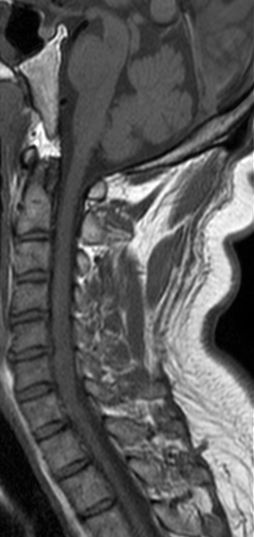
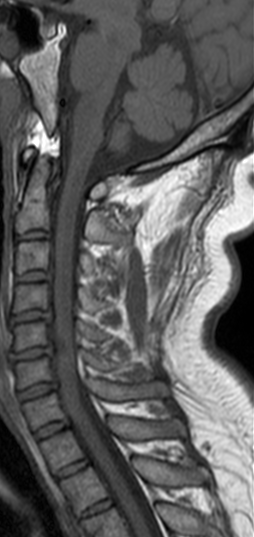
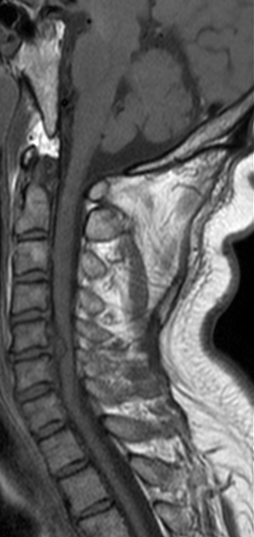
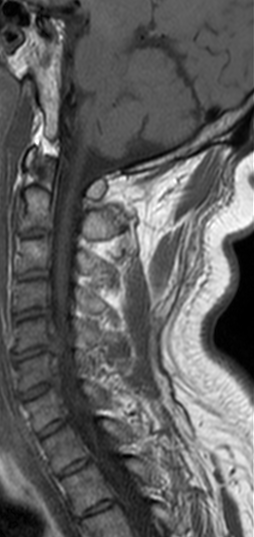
Images 1 to 4: sagittal T1 MRI.
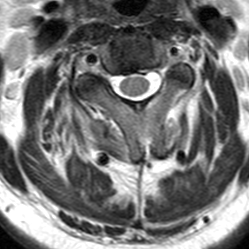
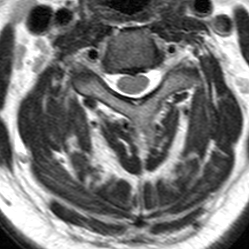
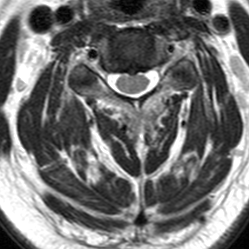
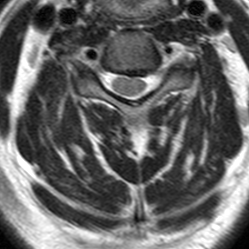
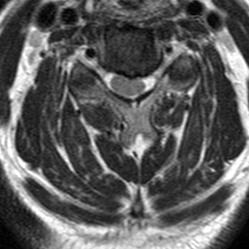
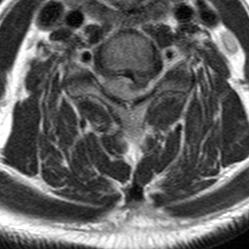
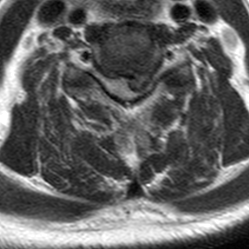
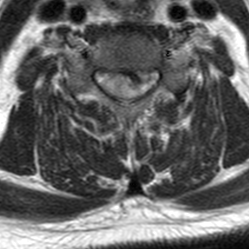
Images 5 to 12: T2-weighted MRI in the axial plane.
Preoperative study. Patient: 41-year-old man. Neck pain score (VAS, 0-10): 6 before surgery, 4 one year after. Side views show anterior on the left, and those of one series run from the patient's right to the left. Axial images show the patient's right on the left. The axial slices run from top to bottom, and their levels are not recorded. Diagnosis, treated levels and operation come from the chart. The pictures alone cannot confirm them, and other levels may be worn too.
- Clinical diagnosis: cervical spondylosis.
- The treated level is C5-6.